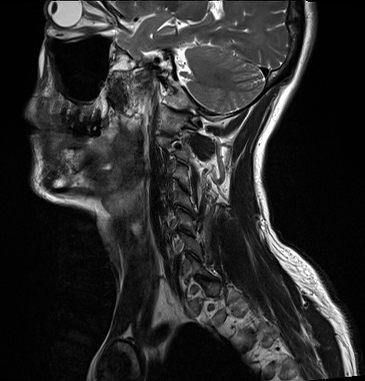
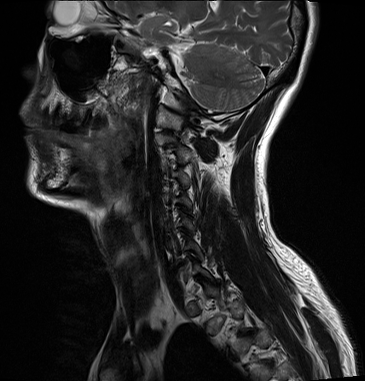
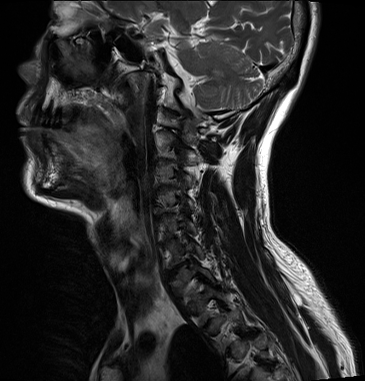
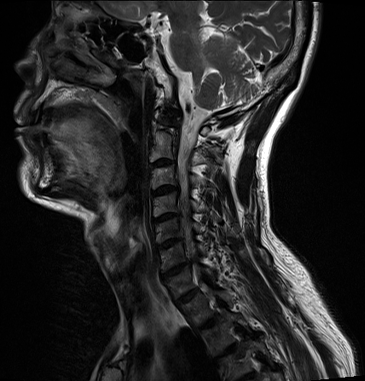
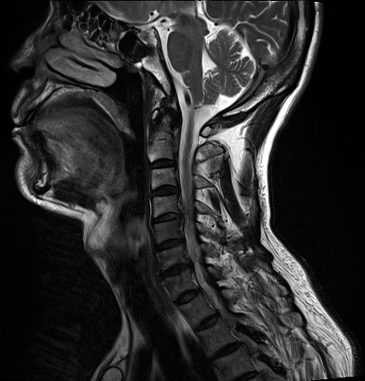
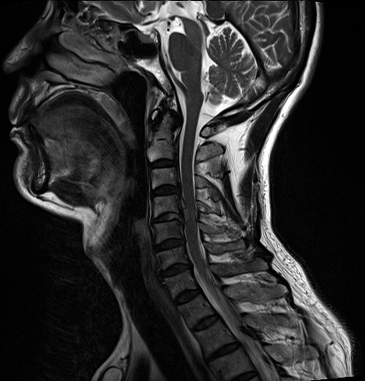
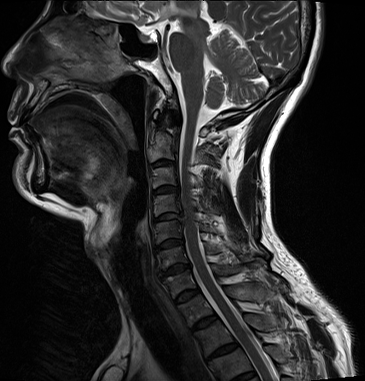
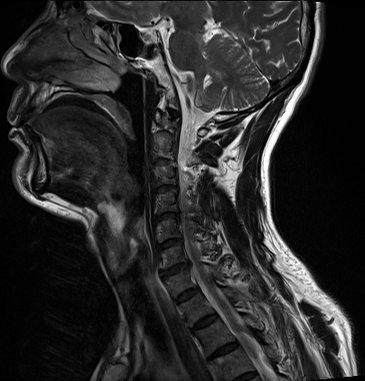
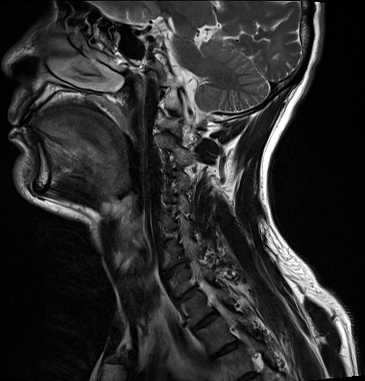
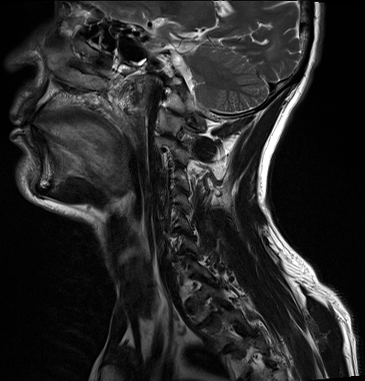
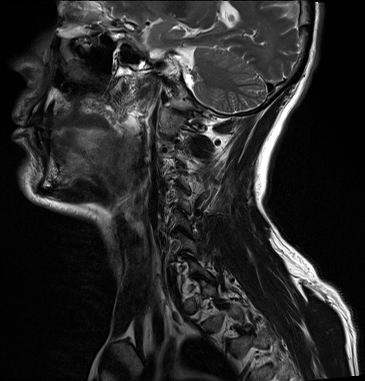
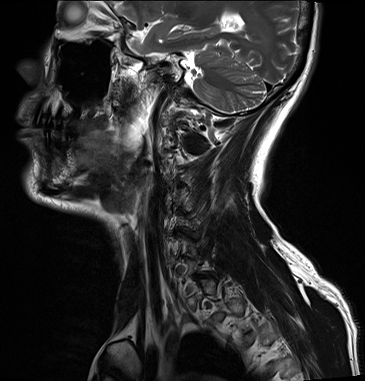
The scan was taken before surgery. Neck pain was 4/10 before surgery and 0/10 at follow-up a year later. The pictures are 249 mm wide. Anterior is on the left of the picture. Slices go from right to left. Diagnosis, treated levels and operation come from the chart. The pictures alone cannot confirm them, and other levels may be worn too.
- Sagittal T2 MRI of the cervical spine.
- The clinical diagnosis was symptomatic cervical spondylosis.
- The levels chosen for surgery are C3-4 and C4-5.
- The patient went on to anterior discectomy and fusion at C3-4 and C4-5.